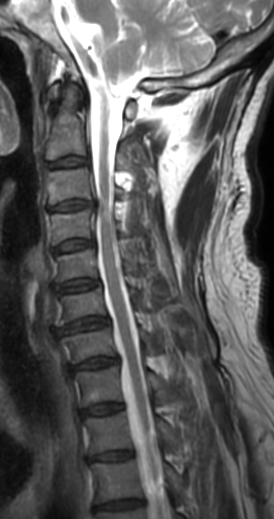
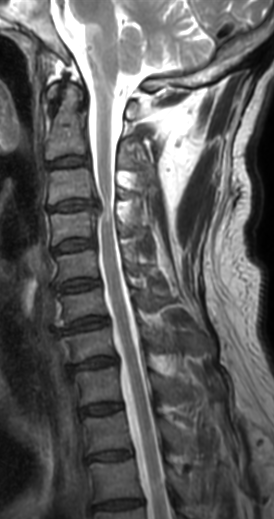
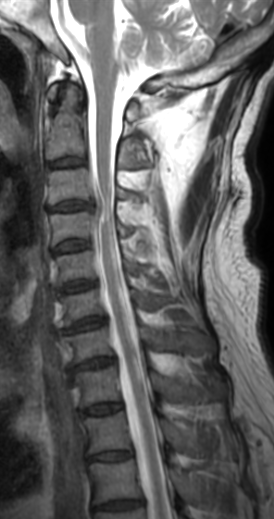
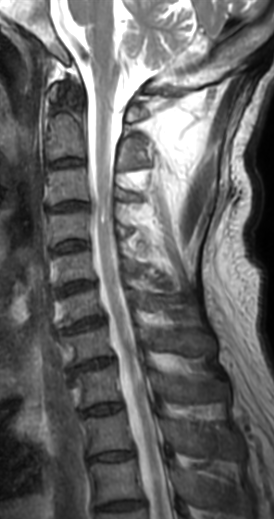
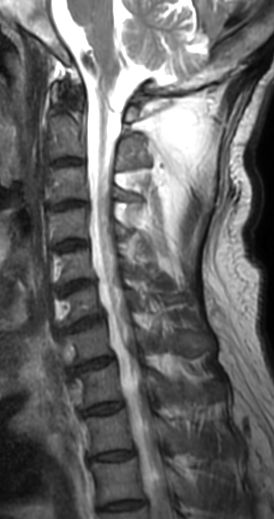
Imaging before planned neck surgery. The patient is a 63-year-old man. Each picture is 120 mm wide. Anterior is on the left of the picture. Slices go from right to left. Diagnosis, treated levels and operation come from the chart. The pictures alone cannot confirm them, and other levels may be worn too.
- Cervical spine, sagittal T2-weighted MRI.
- The clinical diagnosis was spondylosis of the cervical spine.
- The treated level is C3-4.
- Treatment: anterior discectomy and fusion, C3-4.